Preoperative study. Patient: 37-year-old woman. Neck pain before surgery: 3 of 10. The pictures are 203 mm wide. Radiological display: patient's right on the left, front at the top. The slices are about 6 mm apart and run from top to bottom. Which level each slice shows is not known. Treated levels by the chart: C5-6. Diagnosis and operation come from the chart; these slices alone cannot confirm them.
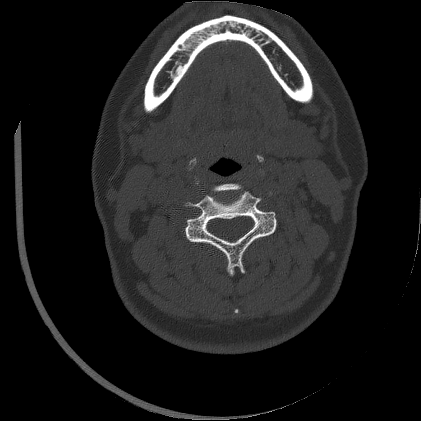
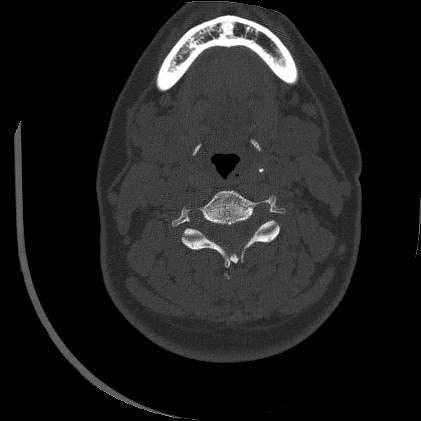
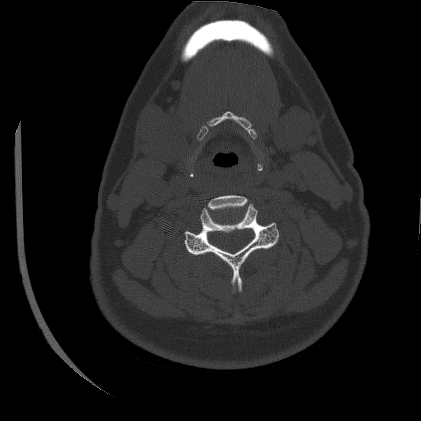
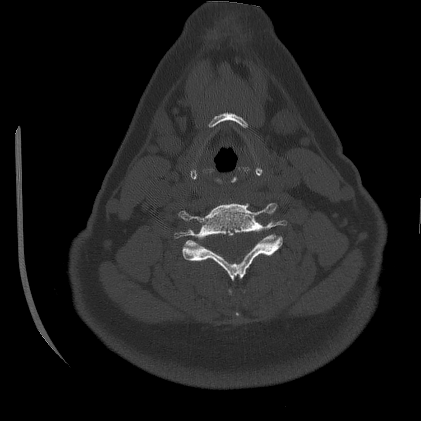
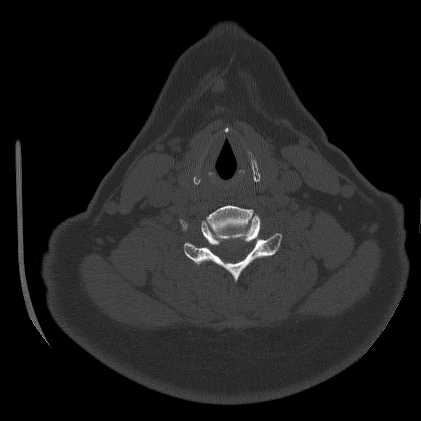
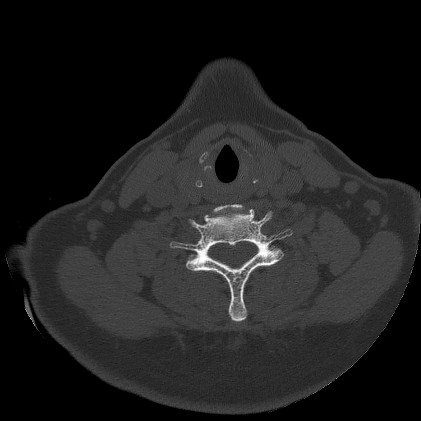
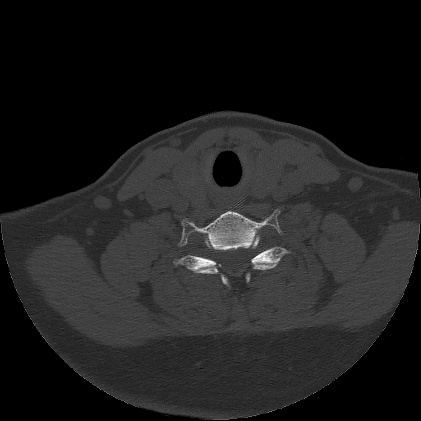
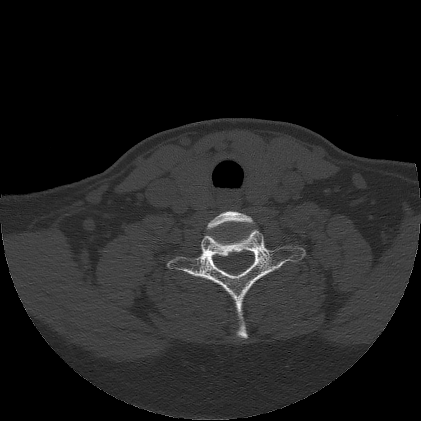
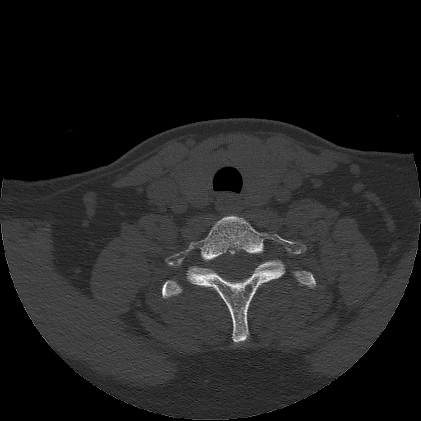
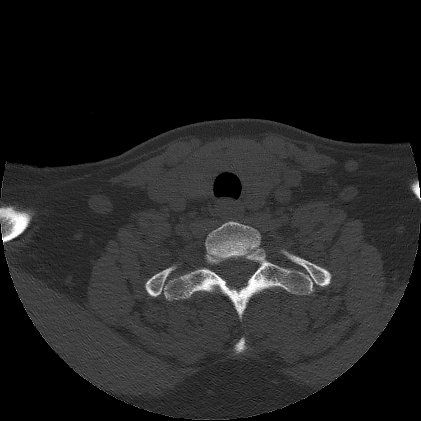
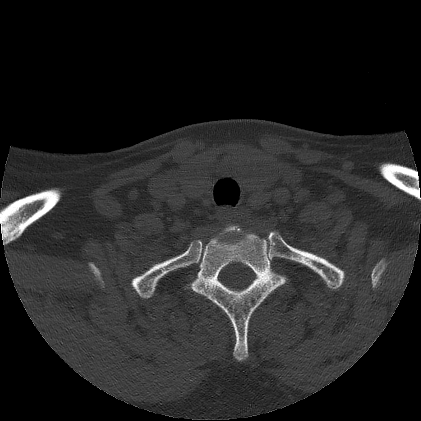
This is an axial CT of the neck. Clinical diagnosis: symptomatic cervical spondylosis.